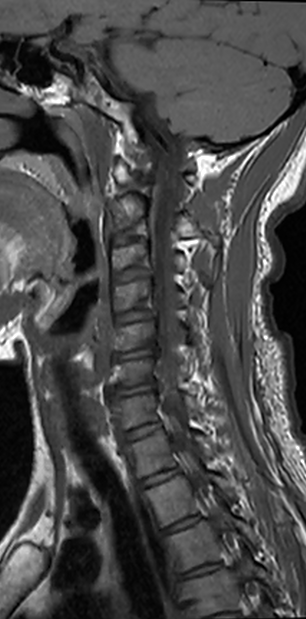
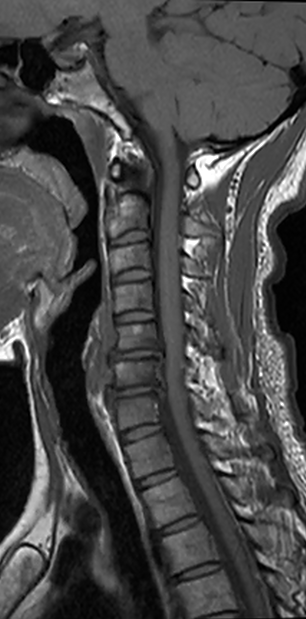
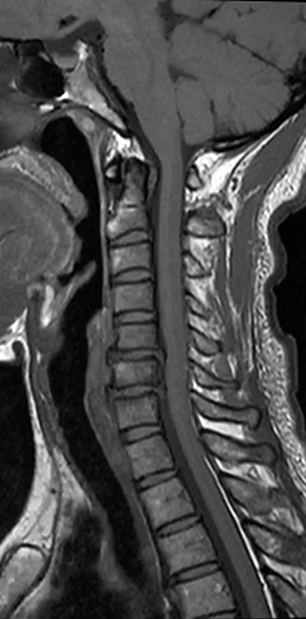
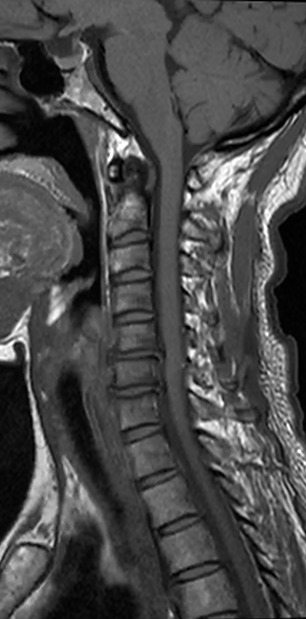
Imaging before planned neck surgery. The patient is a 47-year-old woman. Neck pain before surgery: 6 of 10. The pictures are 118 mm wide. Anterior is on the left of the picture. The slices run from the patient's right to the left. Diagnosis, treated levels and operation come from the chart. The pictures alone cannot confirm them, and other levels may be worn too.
{"study": "sagittal T1 MRI", "clinical_diagnosis": "symptomatic cervical spondylosis", "levels": ["C5-6", "C6-7"], "operation": "ACDF"}